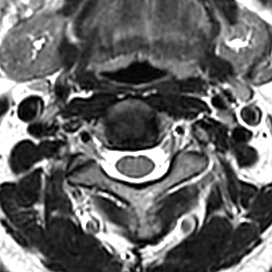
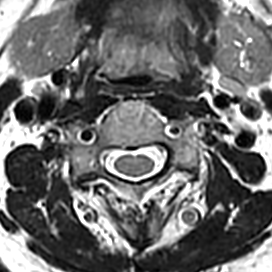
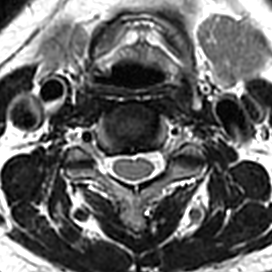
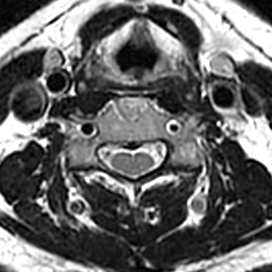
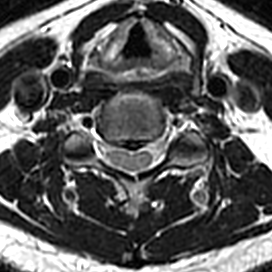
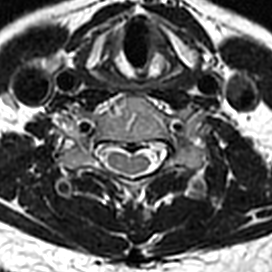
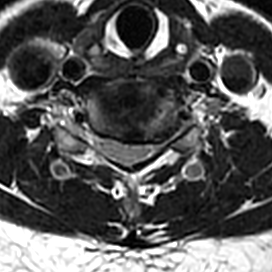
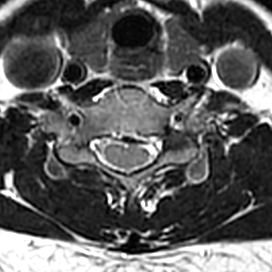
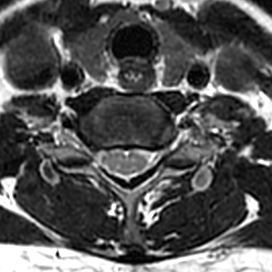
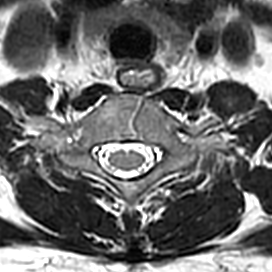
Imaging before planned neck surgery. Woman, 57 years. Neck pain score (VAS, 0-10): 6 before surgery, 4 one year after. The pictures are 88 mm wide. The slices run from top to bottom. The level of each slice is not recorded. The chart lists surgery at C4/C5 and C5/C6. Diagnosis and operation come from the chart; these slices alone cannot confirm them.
Study: This is a transverse T2 MRI of the neck.
The patient has symptomatic cervical spondylosis. Surgery was anterior cervical discectomy and fusion (ACDF).